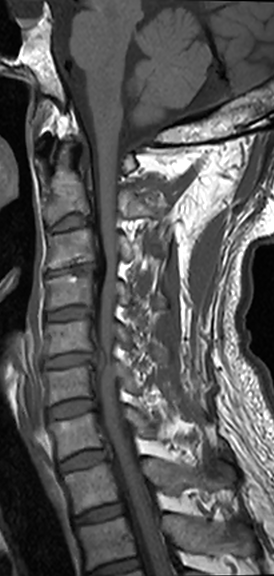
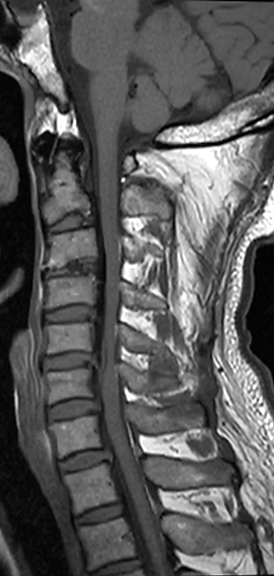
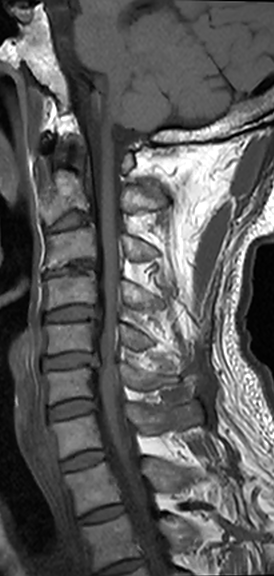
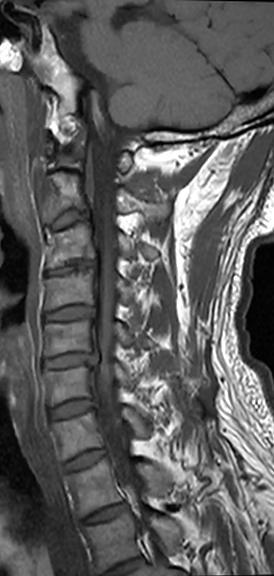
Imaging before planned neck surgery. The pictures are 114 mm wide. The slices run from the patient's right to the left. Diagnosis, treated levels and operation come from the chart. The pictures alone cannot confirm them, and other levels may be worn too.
This is a sagittal T1-weighted MRI of the neck. The clinical diagnosis was symptomatic cervical spondylosis. One disc level was treated: C5/C6.